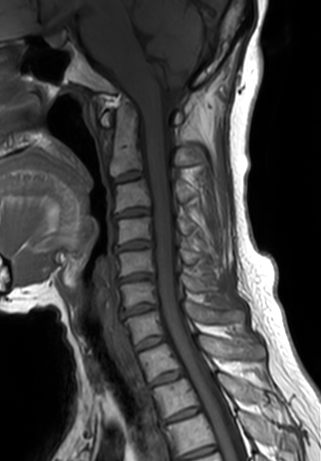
Image 1: sagittal T1 MRI.
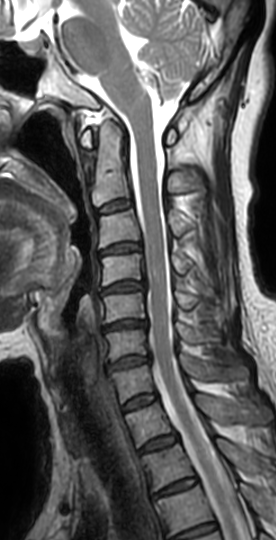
Image 2: sagittal T2 MRI.
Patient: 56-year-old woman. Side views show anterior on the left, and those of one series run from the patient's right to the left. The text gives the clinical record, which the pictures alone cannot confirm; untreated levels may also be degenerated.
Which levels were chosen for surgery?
C4-5.
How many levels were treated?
One level.
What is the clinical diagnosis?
Symptomatic cervical spondylosis.
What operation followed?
The patient went on to anterior cervical discectomy and fusion (ACDF) at C4-5.